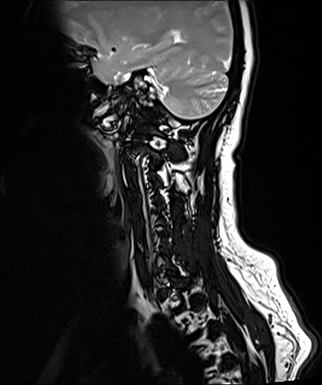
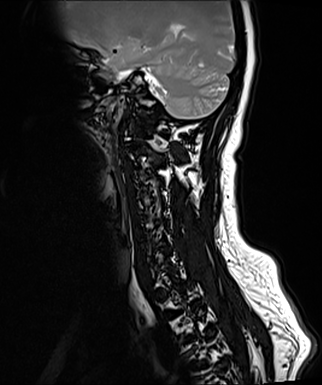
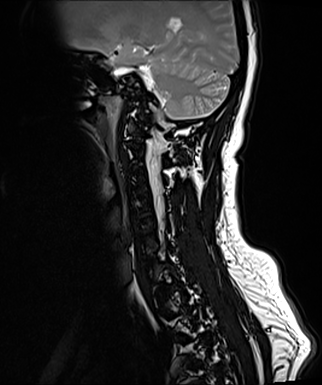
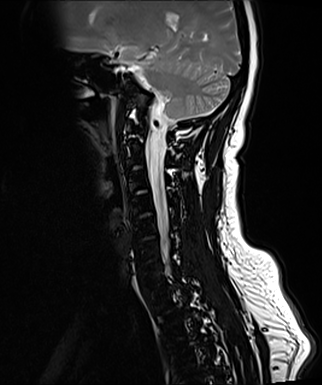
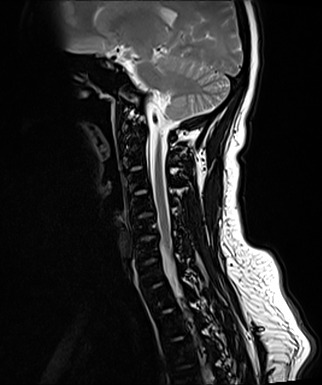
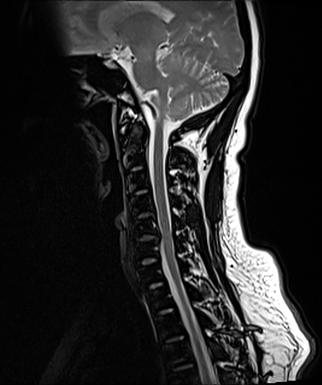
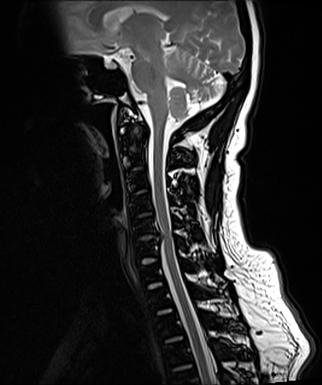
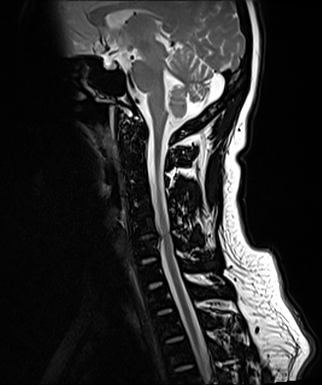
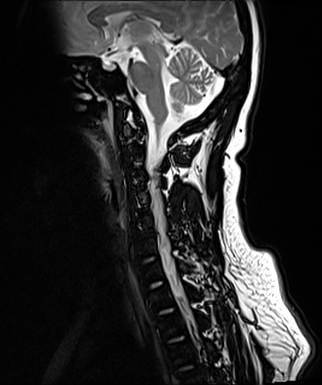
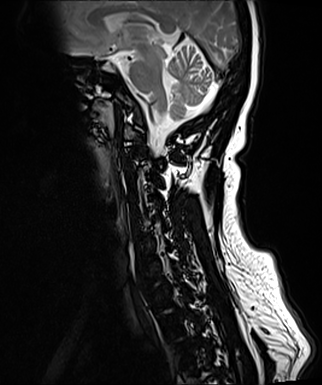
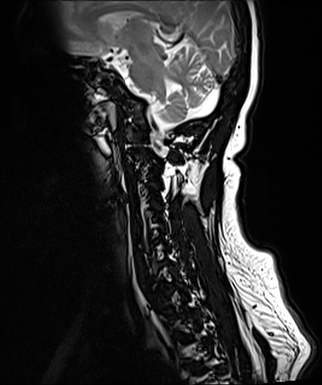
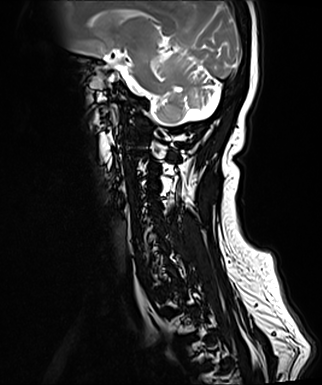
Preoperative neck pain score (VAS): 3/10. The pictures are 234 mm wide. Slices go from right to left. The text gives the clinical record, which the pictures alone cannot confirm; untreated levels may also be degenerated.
Sagittal T2-weighted MRI of the cervical spine. Diagnosis: symptomatic cervical spondylosis. The level chosen for surgery is C5/C6.